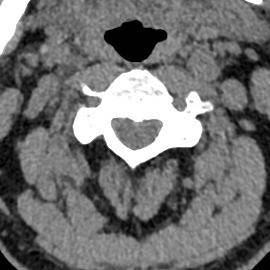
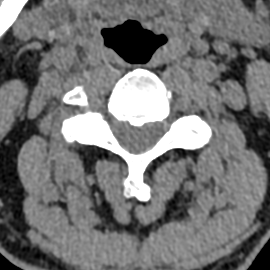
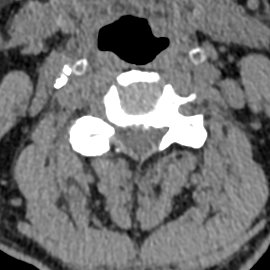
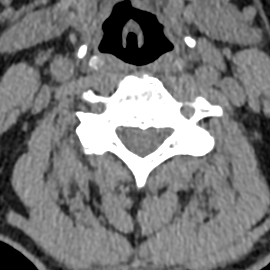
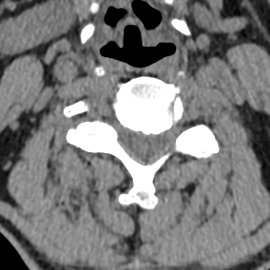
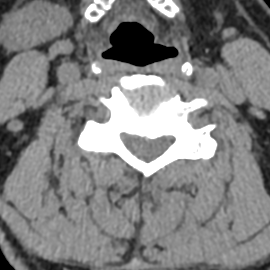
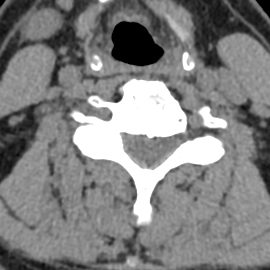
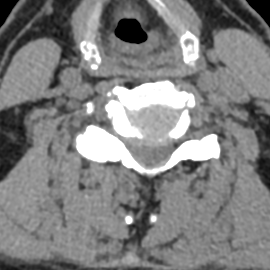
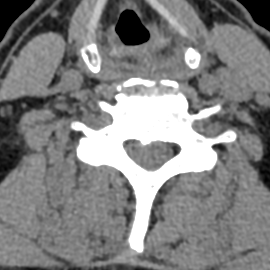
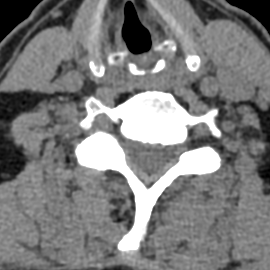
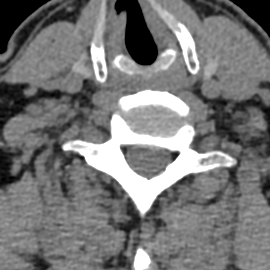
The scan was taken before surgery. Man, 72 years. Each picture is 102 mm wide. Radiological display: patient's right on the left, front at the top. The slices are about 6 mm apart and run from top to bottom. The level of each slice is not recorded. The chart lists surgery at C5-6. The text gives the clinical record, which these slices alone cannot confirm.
Cervical spine, axial CT in a soft-tissue window. The clinical diagnosis was spondylosis of the cervical spine.